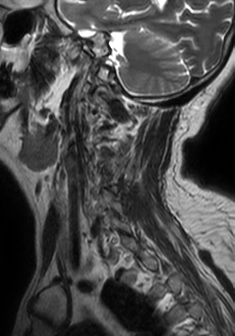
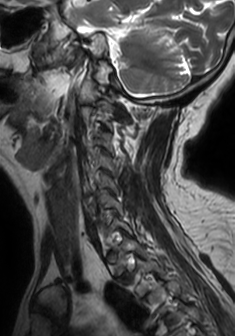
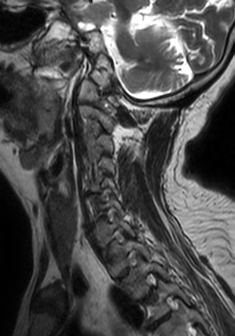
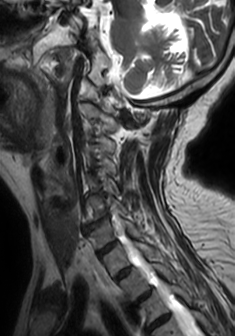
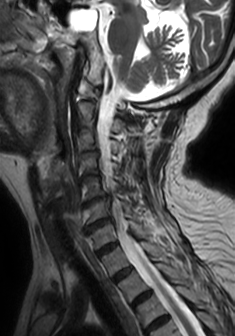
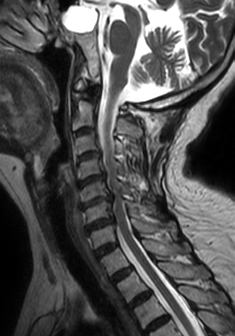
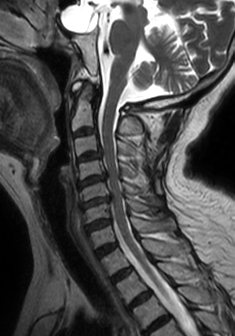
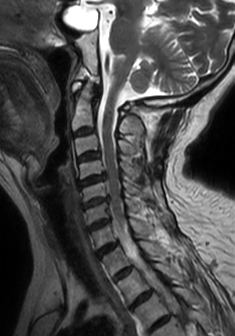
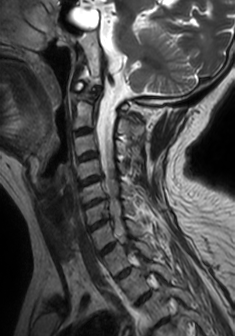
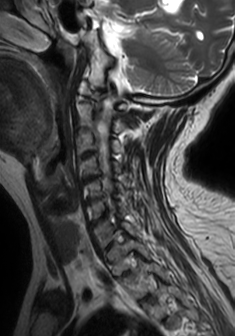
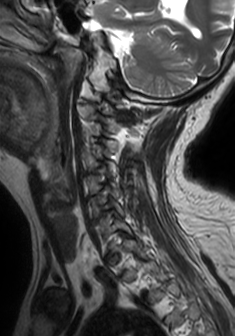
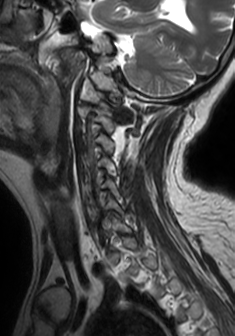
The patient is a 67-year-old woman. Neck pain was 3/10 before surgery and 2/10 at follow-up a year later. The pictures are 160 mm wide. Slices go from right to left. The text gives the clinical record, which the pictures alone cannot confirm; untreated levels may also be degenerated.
{"study": "sagittal T2-weighted MRI", "clinical_diagnosis": "cervical spondylotic myeloradiculopathy", "levels": ["C4-5", "C5-6"], "operation": "anterior discectomy and fusion"}